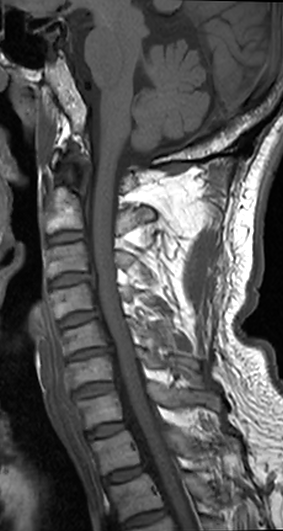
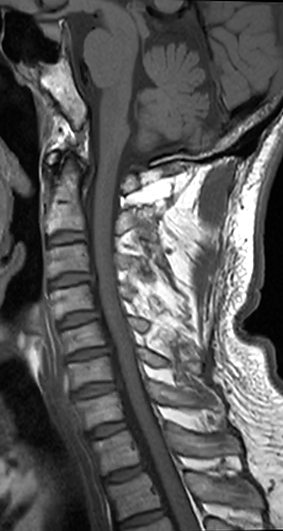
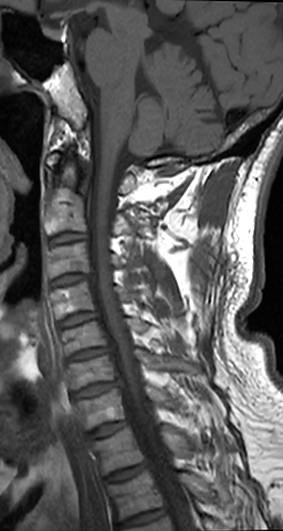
Images 1 to 3: T1-weighted MRI in the sagittal plane.
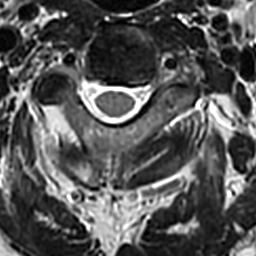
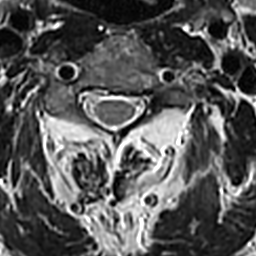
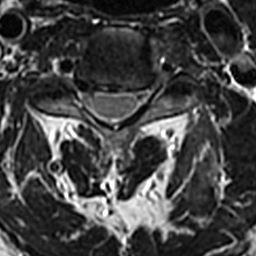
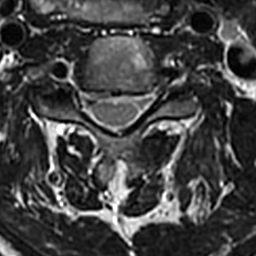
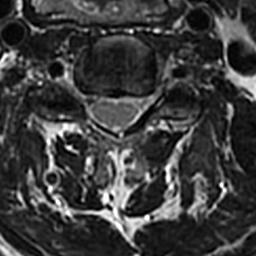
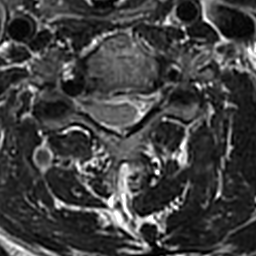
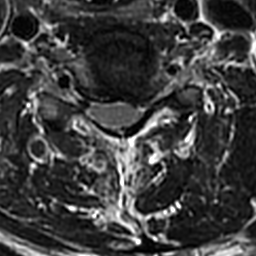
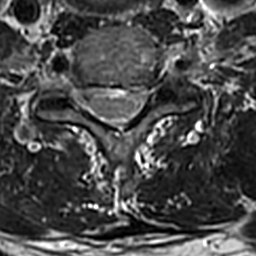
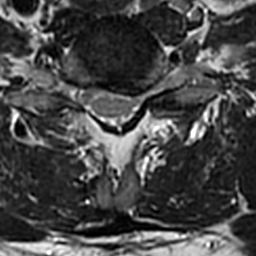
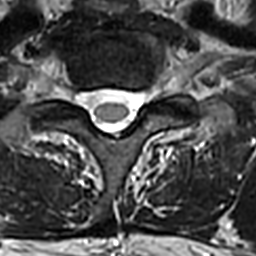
Images 4 to 13: transverse T2 MRI.
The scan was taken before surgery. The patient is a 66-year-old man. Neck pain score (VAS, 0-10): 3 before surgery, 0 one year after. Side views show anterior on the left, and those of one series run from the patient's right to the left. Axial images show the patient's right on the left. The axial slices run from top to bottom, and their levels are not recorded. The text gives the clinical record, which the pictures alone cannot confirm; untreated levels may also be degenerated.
{"study": "cervical spine", "clinical_diagnosis": "spondylosis of the cervical spine", "levels": ["C5-6"], "operation": "anterior discectomy and fusion"}